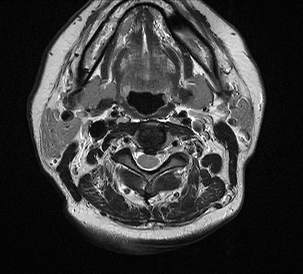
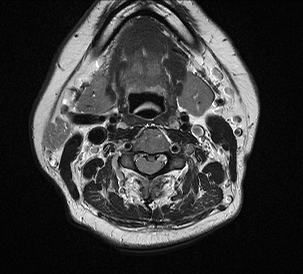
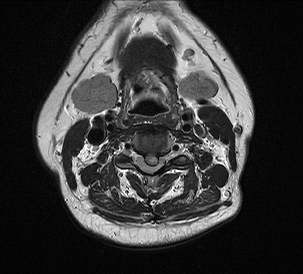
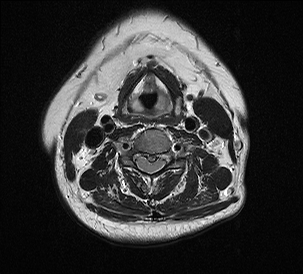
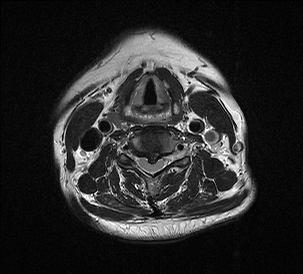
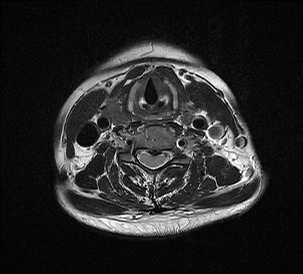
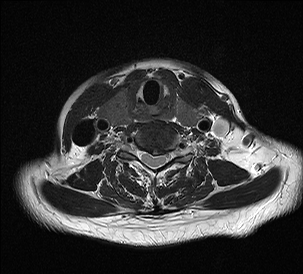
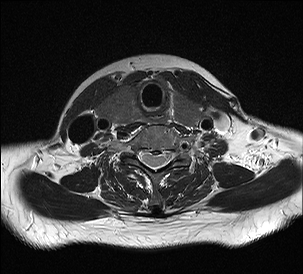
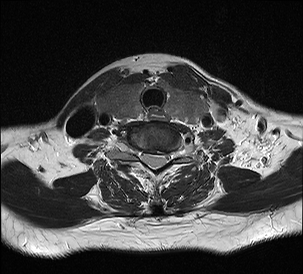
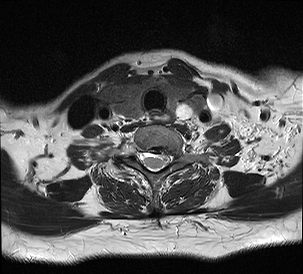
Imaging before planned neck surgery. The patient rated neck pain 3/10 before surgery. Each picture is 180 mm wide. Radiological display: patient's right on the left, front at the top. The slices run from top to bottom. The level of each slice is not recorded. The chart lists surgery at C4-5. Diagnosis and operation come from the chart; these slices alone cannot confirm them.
Study: This is a transverse T2 MRI of the neck.
Clinical diagnosis: symptomatic cervical spondylosis.